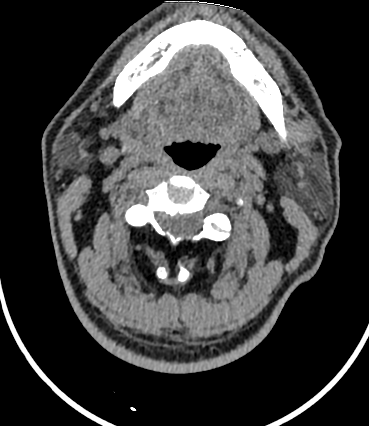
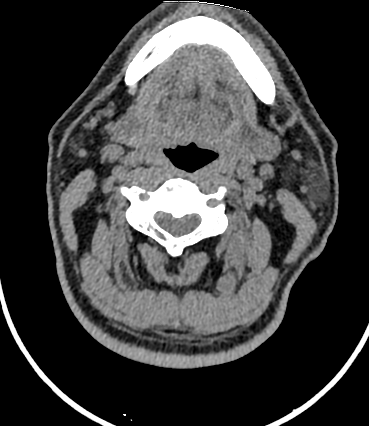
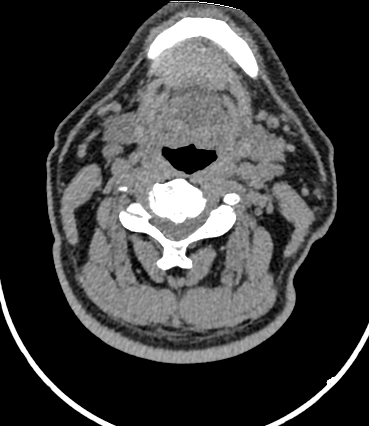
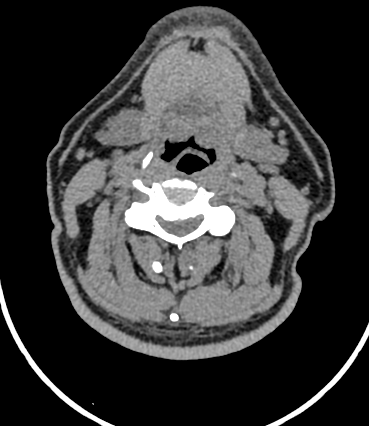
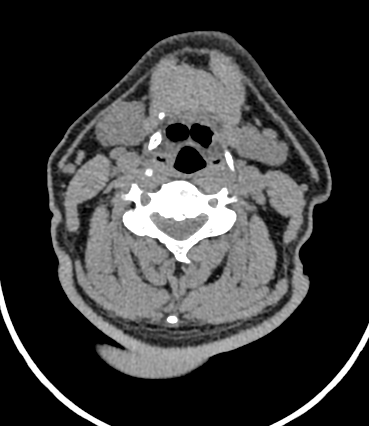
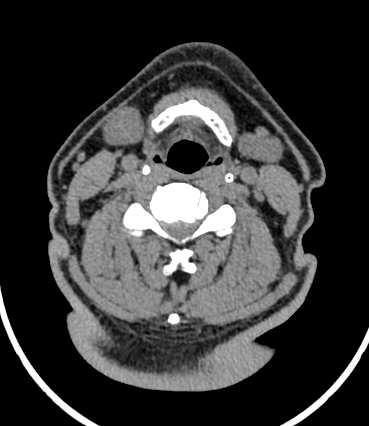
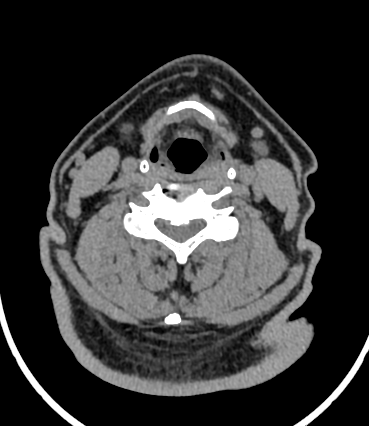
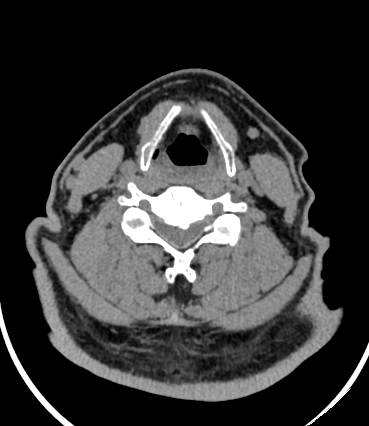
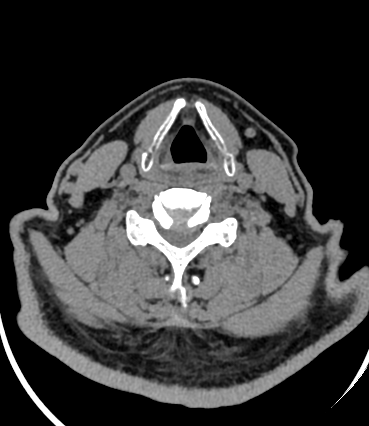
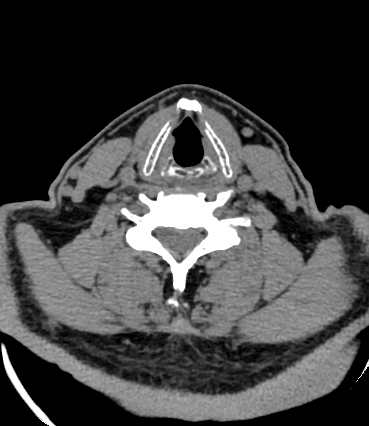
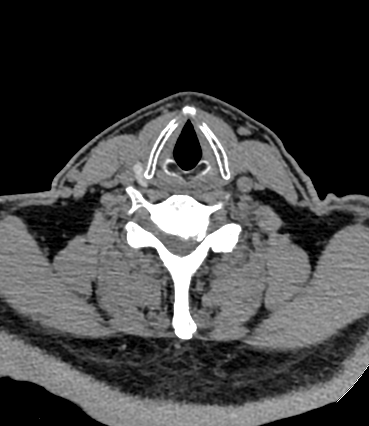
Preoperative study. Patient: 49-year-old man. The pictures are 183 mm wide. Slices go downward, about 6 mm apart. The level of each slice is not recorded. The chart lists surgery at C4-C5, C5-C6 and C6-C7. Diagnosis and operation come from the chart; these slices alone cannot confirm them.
Cervical spine, axial CT. The clinical diagnosis was cervical spondylotic myeloradiculopathy. Surgery was ACCF.